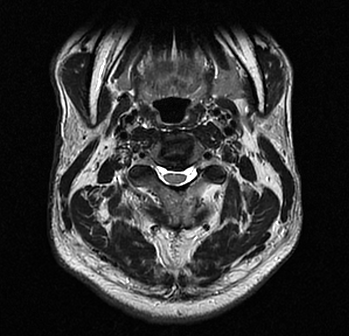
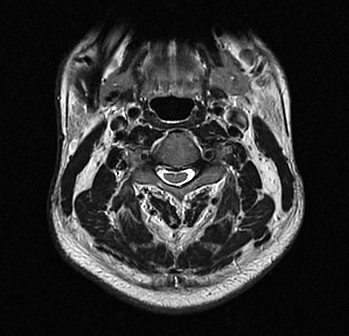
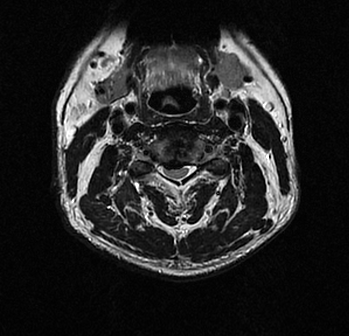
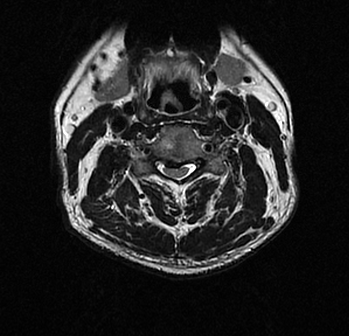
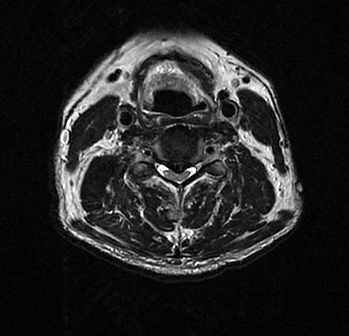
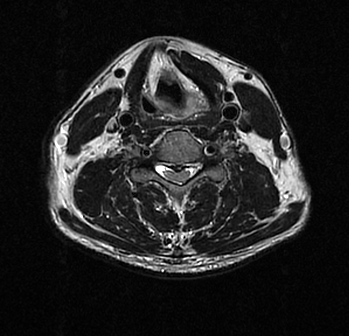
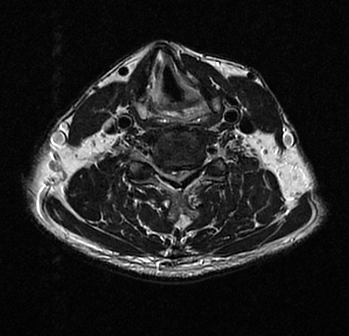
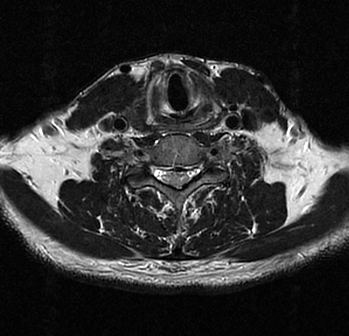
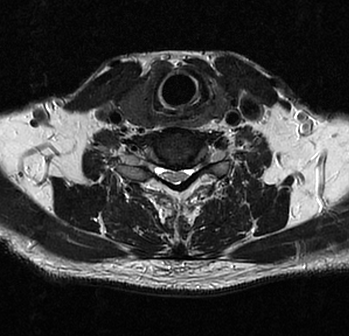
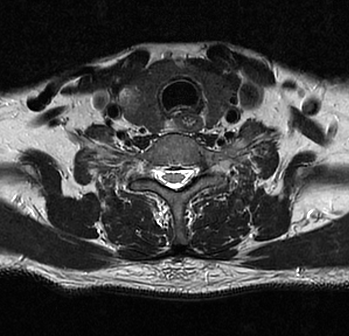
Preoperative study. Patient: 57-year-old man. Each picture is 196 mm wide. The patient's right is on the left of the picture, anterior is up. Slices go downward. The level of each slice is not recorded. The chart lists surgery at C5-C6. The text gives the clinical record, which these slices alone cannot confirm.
This is a T2-weighted MRI in the axial plane of the neck. The patient has spondylosis of the cervical spine.